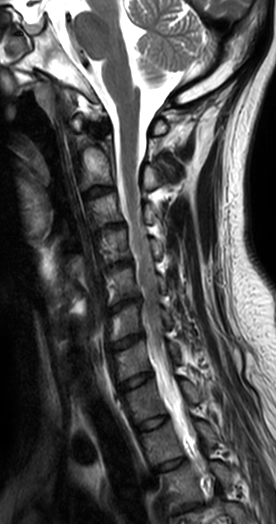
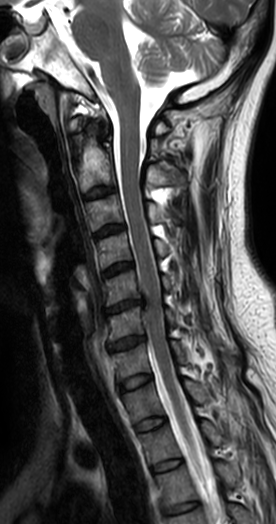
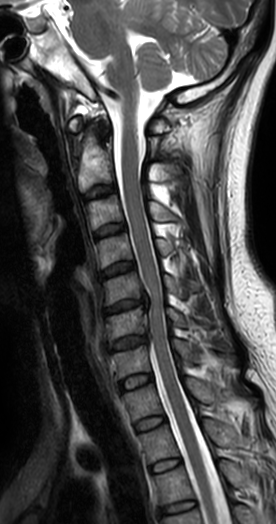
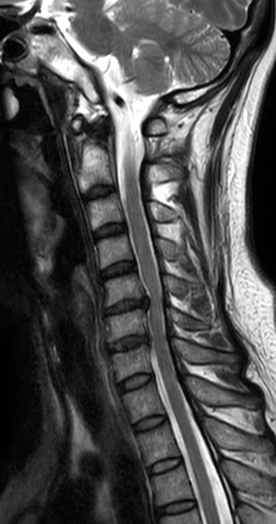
Images 1 to 4: sagittal T2-weighted MRI.
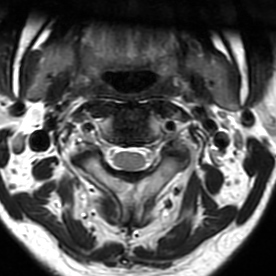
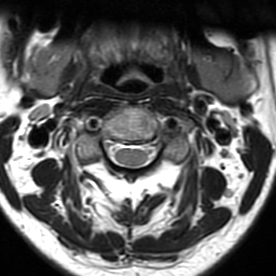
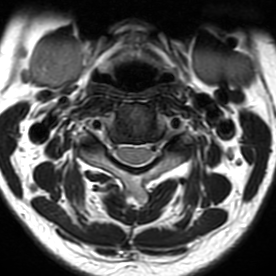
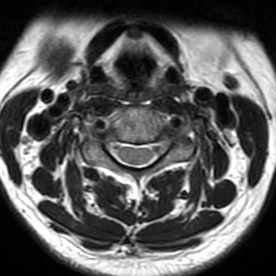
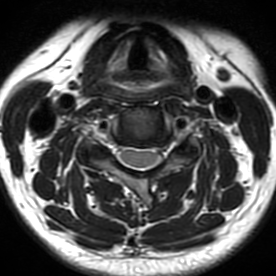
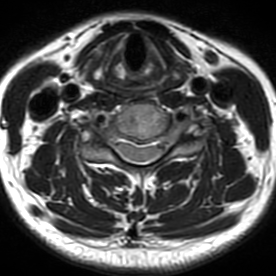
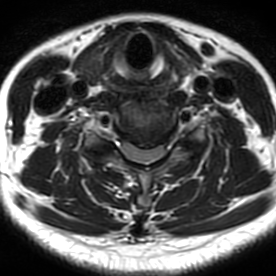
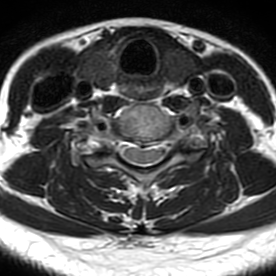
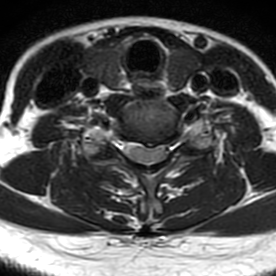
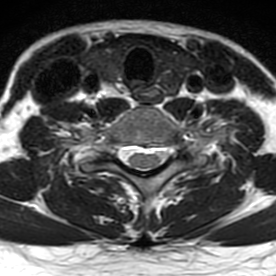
Images 5 to 14: transverse T2 MRI.
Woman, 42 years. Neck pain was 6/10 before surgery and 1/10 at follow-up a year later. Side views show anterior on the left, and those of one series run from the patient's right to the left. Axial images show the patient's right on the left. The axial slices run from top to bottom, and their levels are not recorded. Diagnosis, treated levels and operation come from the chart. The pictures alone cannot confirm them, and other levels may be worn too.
{"study": "cervical spine", "clinical_diagnosis": "mixed cervical spondylotic myelopathy and radiculopathy", "levels": ["C5-6", "C6-7"], "operation": "anterior cervical discectomy and fusion (ACDF)"}